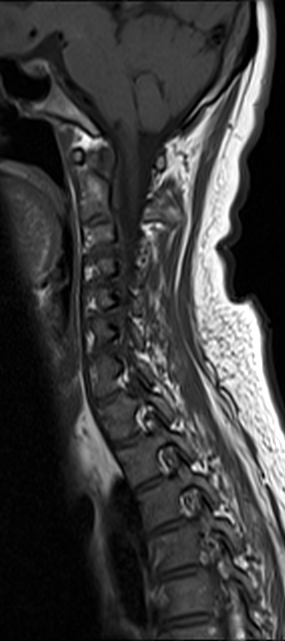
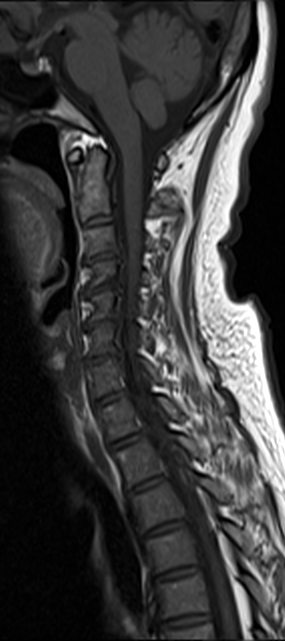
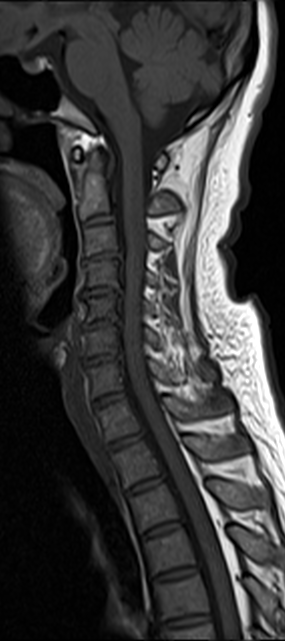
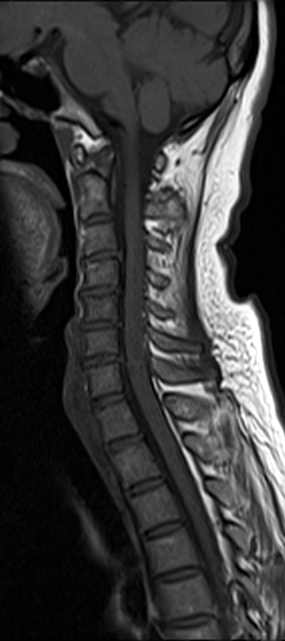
Images 1 to 4: sagittal T1 MRI.
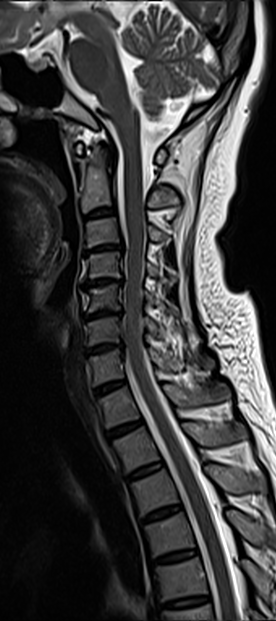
Image 5: sagittal T2 MRI.
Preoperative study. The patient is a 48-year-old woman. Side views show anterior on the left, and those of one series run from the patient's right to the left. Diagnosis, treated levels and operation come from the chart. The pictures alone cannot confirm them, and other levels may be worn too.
- The patient has symptomatic cervical spondylosis.
- Two disc levels were treated: C4-5 and C5-6.
- Treatment: anterior cervical discectomy and fusion (ACDF), C4-5 and C5-6.